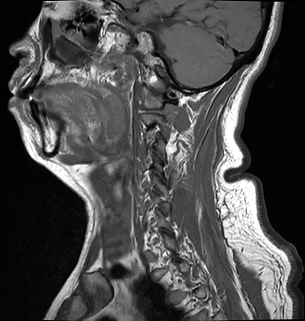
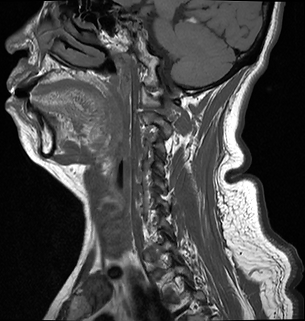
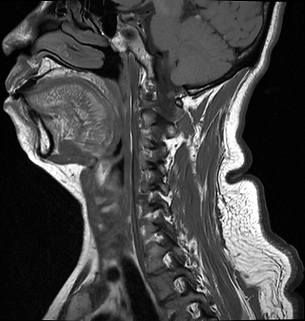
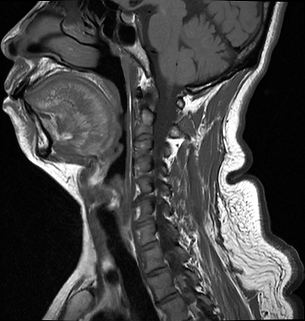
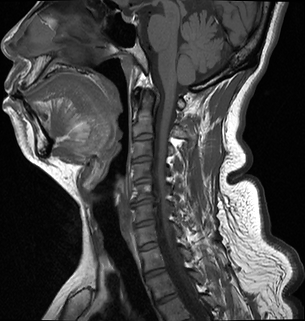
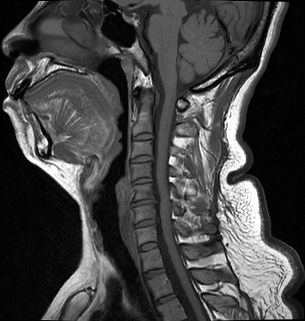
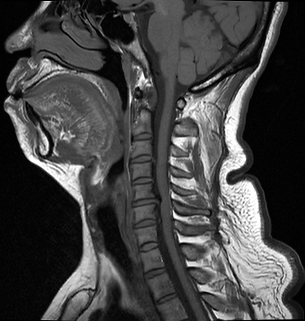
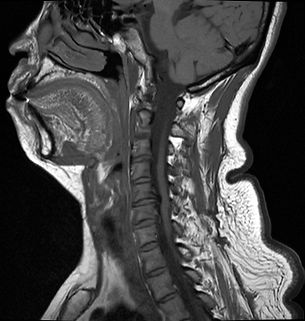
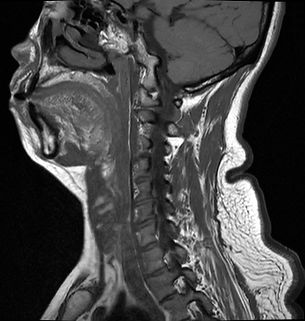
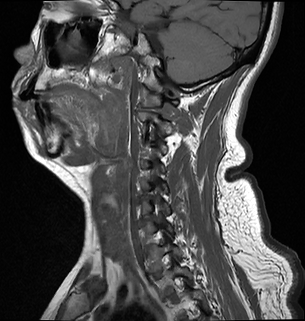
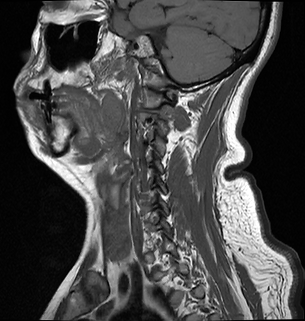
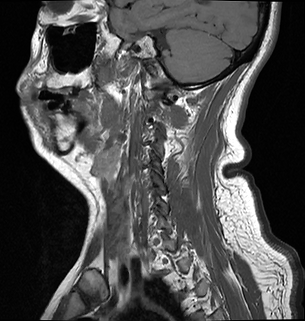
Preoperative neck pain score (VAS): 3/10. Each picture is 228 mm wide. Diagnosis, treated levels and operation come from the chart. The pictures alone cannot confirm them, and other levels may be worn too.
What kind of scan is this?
T1-weighted MRI in the sagittal plane of the cervical spine.
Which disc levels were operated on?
C5-C6 and C6-C7.
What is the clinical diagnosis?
Cervical spondylosis.
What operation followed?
Treatment: ACDF, C5-C6 and C6-C7.